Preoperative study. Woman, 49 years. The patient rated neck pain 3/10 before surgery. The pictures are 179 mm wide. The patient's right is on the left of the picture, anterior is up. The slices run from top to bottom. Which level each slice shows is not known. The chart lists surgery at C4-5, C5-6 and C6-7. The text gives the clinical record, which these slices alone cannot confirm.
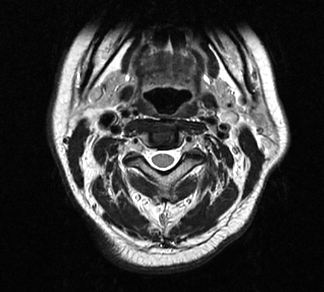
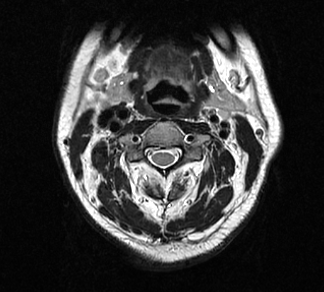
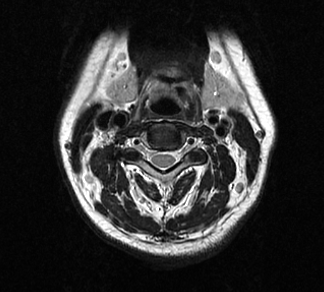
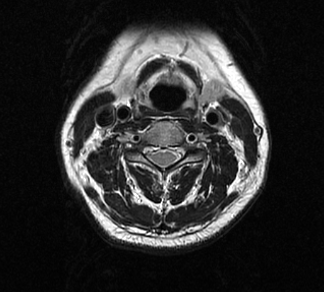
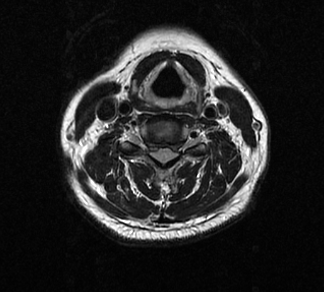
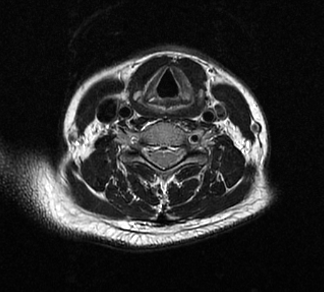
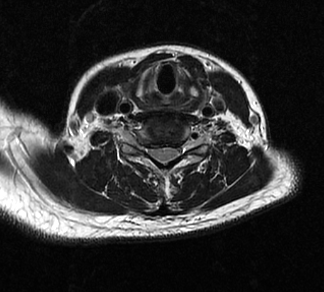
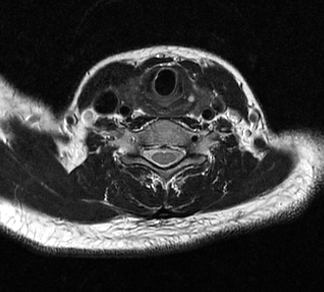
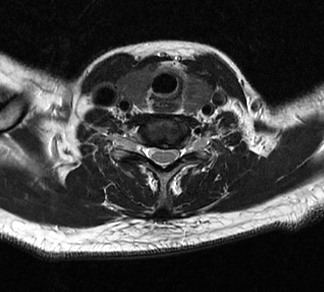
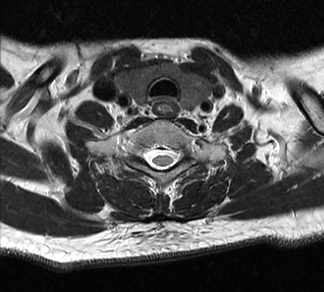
Study: Cervical spine, transverse T2 MRI.
The clinical diagnosis was symptomatic cervical spondylosis. Treatment: ACDF.